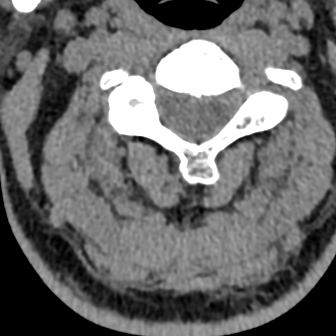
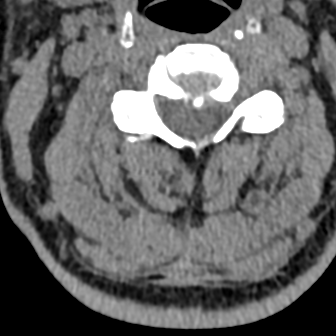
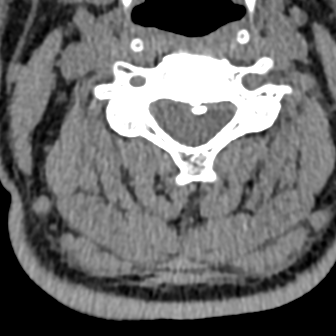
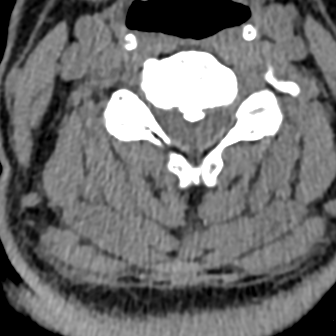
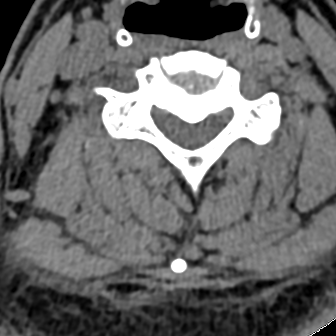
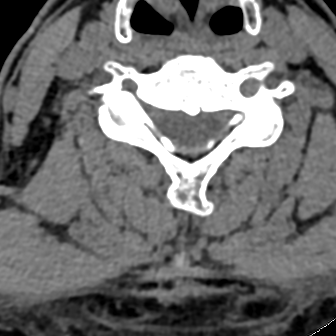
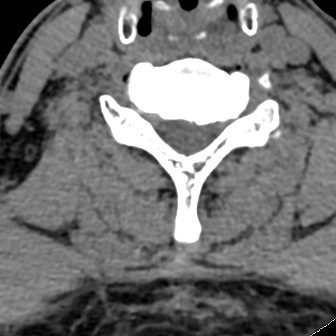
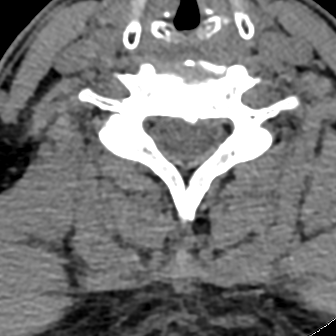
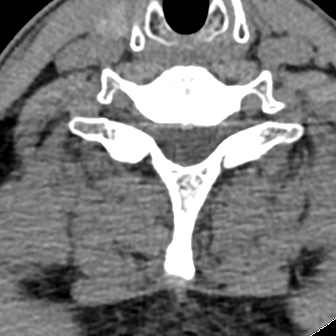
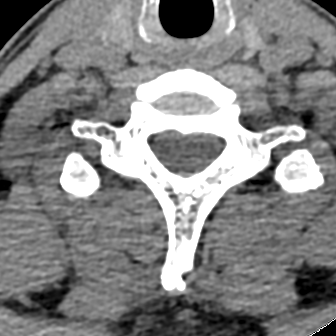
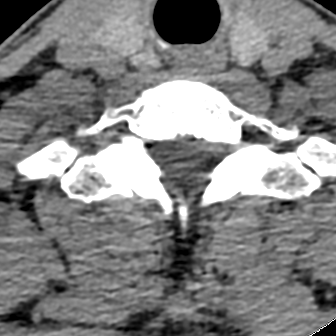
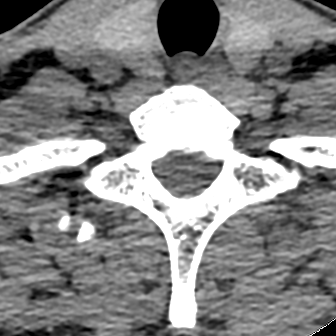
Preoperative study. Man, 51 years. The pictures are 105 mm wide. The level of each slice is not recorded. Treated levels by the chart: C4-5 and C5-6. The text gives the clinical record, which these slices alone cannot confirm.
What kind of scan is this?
Axial CT of the cervical spine.
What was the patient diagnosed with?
Spondylosis of the cervical spine.
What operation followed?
The patient went on to anterior discectomy and fusion.